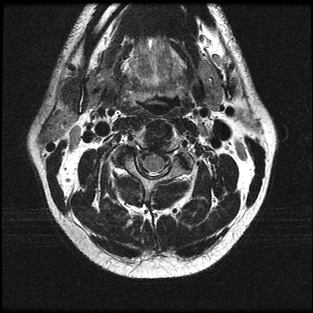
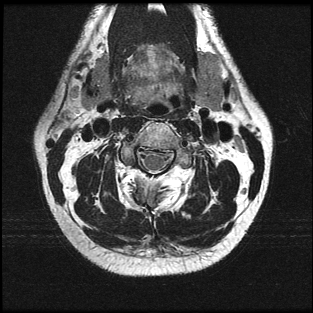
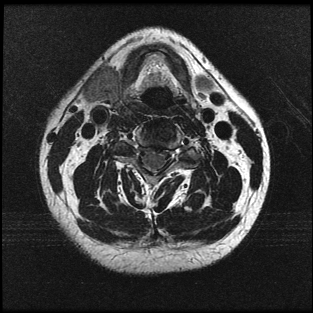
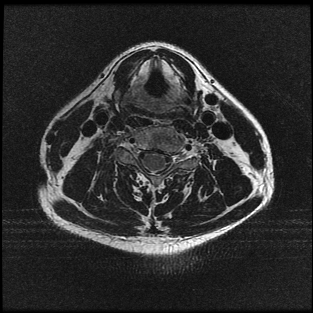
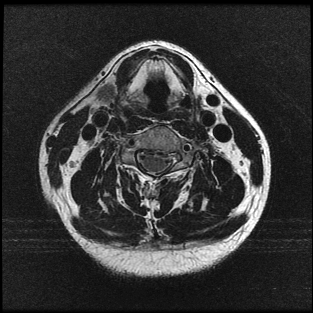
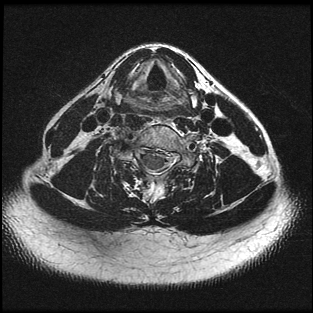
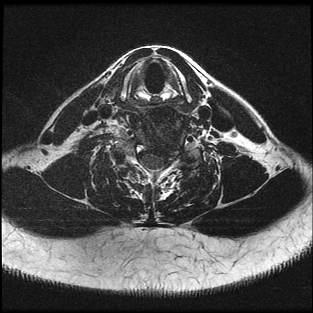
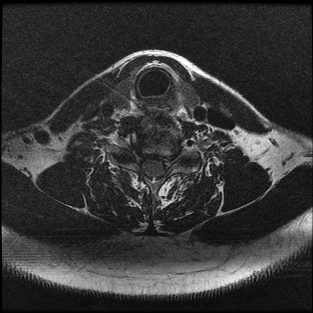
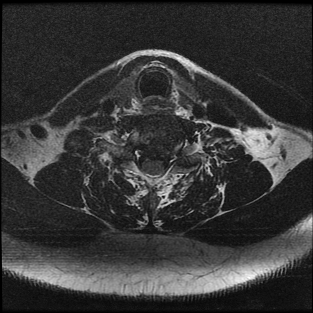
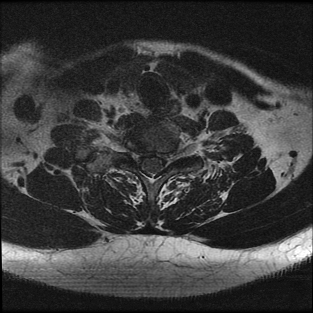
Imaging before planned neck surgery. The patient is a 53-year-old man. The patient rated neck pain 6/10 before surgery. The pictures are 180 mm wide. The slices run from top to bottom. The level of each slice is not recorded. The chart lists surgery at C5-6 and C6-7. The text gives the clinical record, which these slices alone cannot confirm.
Study: This is a transverse T2 MRI of the neck.
Diagnosis: spondylosis of the cervical spine.